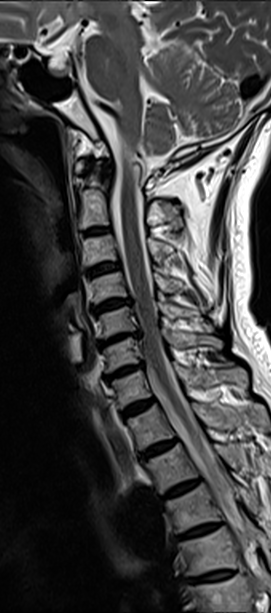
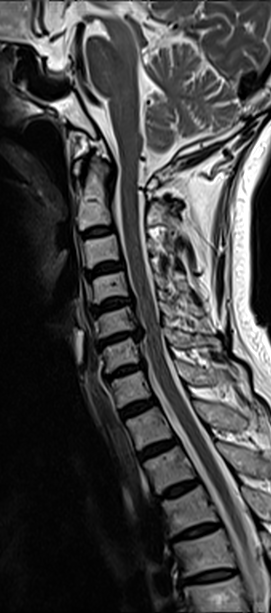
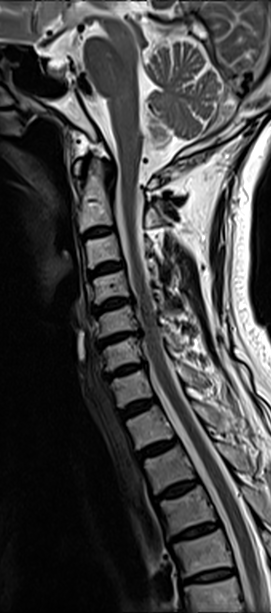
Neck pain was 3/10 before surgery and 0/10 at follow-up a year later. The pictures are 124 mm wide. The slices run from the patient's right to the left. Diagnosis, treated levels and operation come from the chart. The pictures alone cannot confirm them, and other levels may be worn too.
This is a sagittal T2 MRI of the neck. The clinical diagnosis was cervical spondylosis. The levels chosen for surgery are C4-5, C5-6 and C6-7. Surgery was anterior discectomy and fusion at C4-5, C5-6 and C6-7.